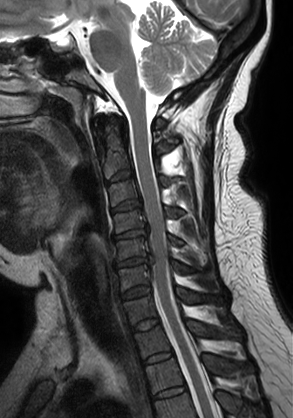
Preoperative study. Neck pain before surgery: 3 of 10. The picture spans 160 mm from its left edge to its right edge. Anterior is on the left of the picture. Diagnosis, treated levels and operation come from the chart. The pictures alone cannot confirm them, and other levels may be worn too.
Study: Sagittal T2-weighted MRI of the cervical spine.
The patient has cervical spondylosis. The levels chosen for surgery are C4/C5 and C5/C6.